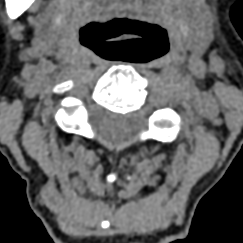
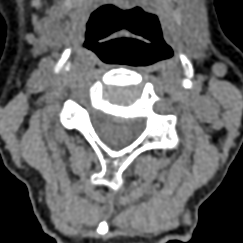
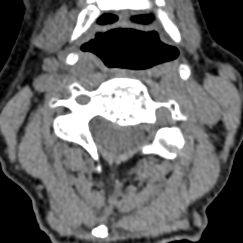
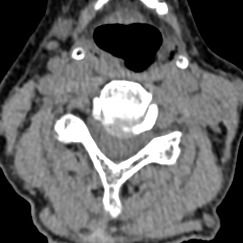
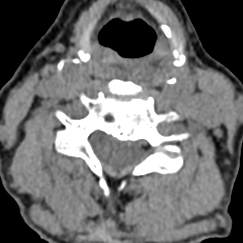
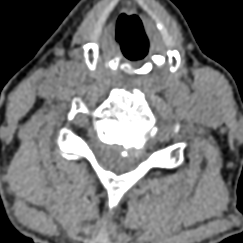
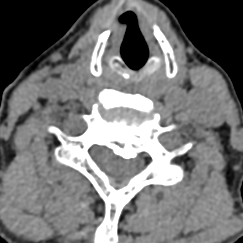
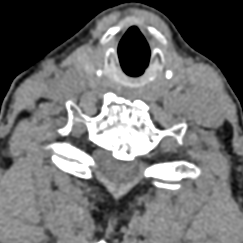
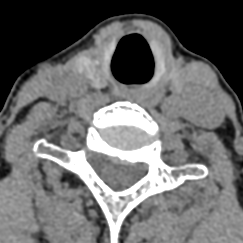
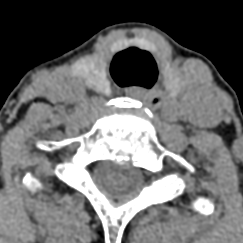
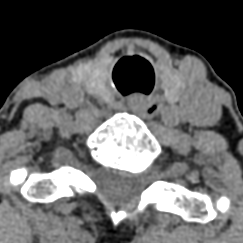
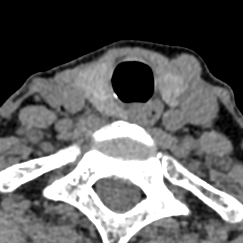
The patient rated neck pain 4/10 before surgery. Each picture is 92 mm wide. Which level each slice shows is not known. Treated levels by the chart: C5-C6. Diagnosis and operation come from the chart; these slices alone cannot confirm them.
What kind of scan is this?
Cervical spine, axial CT.
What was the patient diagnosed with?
Symptomatic cervical spondylosis.
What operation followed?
Surgery was anterior cervical discectomy and fusion.